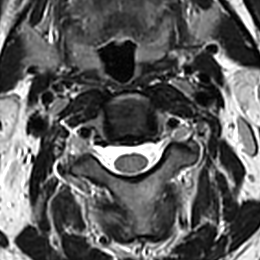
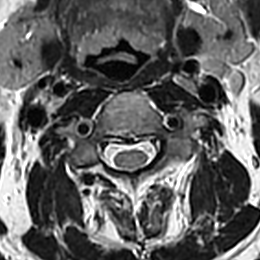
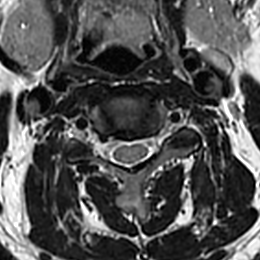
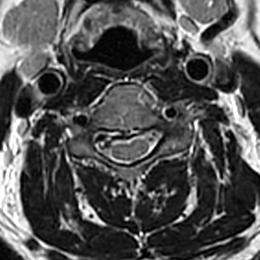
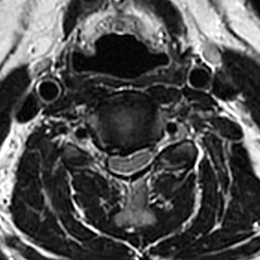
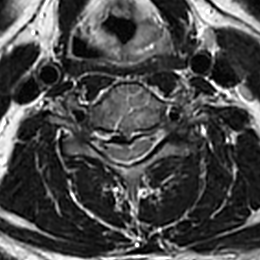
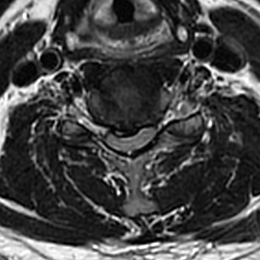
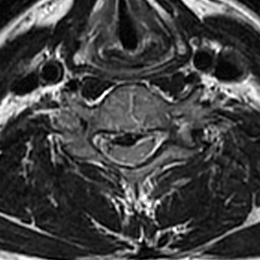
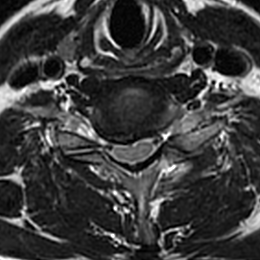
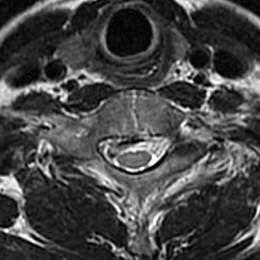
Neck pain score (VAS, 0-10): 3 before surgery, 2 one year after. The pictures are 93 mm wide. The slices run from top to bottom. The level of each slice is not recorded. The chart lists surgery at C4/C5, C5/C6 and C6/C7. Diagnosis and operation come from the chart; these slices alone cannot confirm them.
Study: Axial T2-weighted MRI of the cervical spine.
The patient has cervical spondylosis with both myelopathy and radiculopathy.